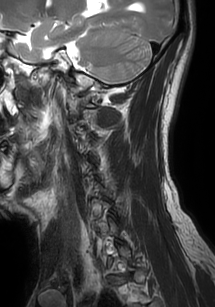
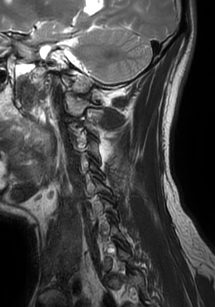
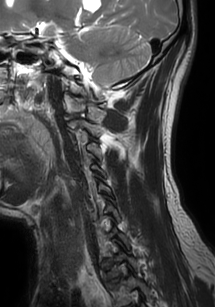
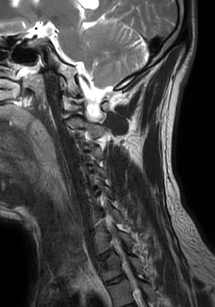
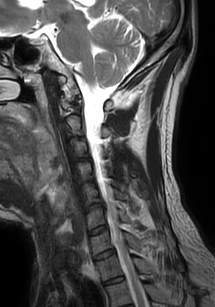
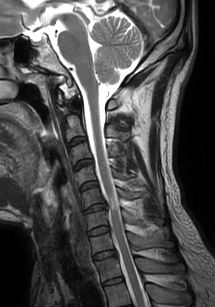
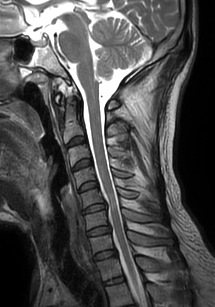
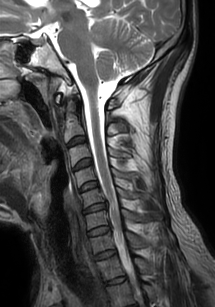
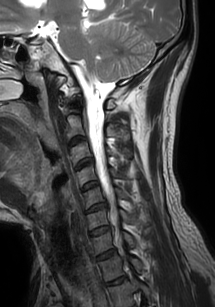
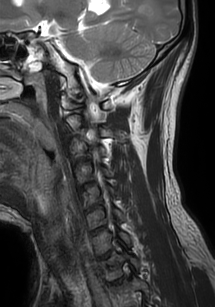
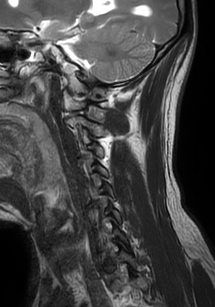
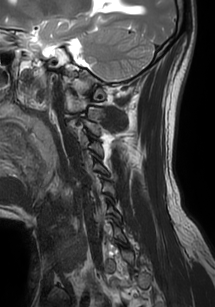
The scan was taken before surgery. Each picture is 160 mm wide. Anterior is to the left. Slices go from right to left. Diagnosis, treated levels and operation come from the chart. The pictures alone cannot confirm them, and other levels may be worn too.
Study: Sagittal T2-weighted MRI of the cervical spine.
Diagnosis: symptomatic cervical spondylosis. The level chosen for surgery is C5-C6. Surgery was ACDF at C5-C6.